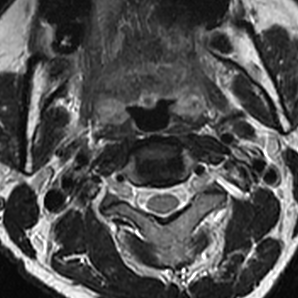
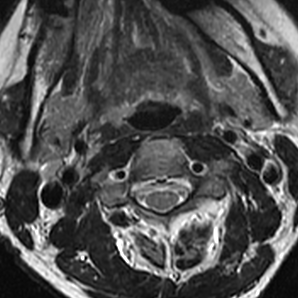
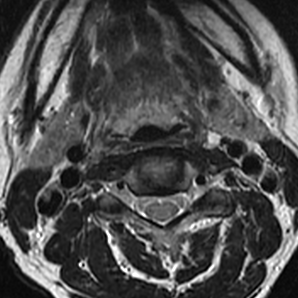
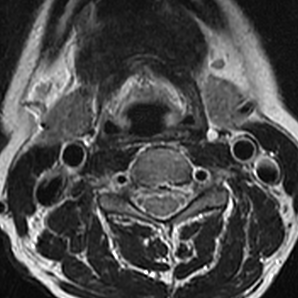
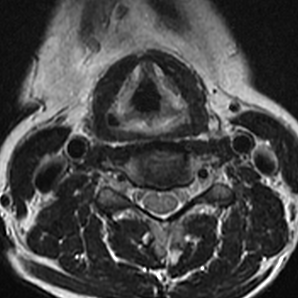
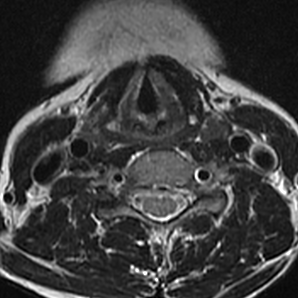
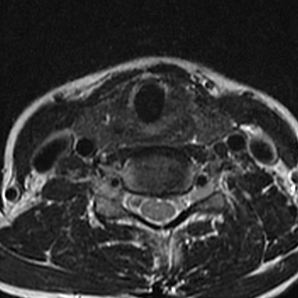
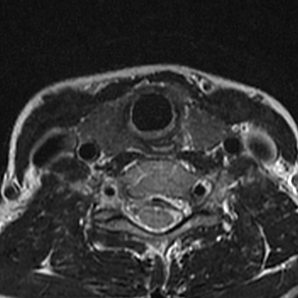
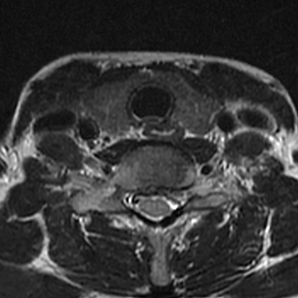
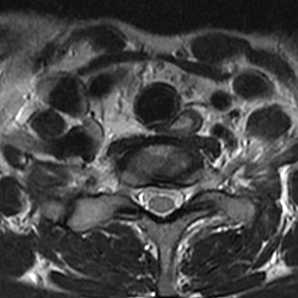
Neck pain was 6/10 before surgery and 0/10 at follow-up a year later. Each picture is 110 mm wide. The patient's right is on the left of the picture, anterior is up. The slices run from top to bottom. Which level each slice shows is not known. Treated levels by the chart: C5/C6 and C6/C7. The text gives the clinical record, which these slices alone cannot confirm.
{"study": "T2-weighted MRI in the axial plane", "clinical_diagnosis": "spondylosis of the cervical spine", "operation": "anterior cervical discectomy and fusion (ACDF)"}